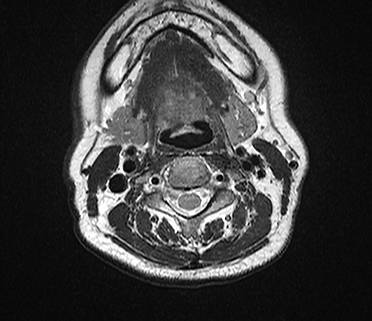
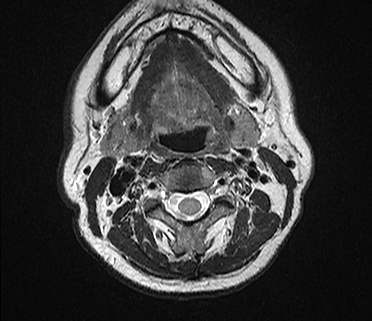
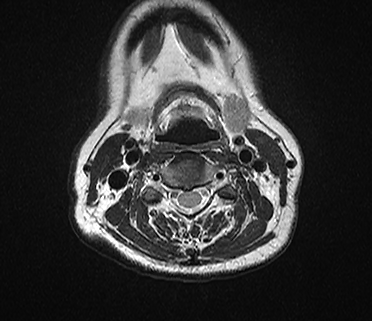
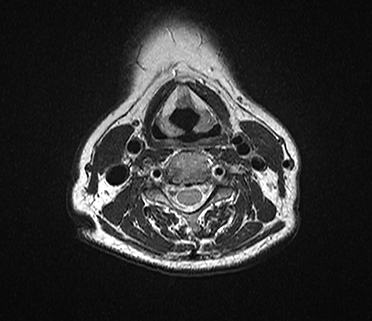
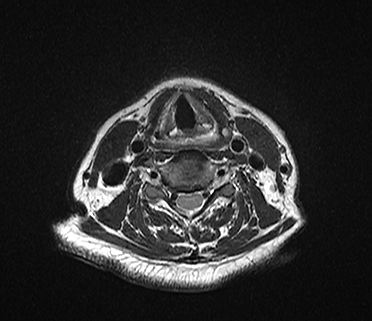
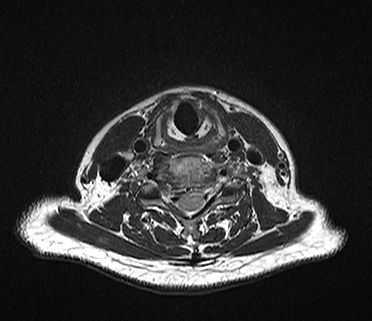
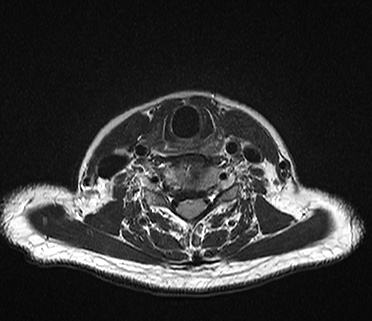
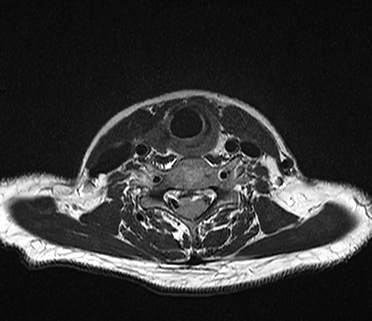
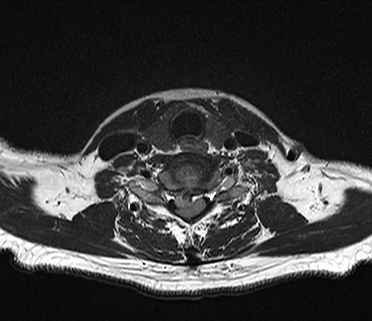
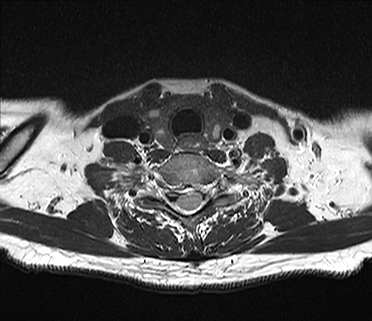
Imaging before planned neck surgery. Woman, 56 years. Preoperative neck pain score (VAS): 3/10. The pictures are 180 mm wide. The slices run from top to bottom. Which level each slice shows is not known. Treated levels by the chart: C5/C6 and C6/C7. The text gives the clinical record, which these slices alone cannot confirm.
Cervical spine, T2-weighted MRI in the axial plane. The patient has symptomatic cervical spondylosis. Surgery was ACDF.